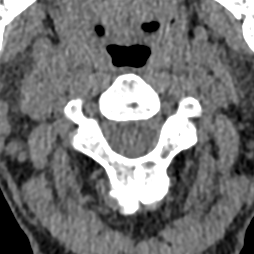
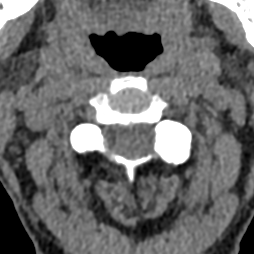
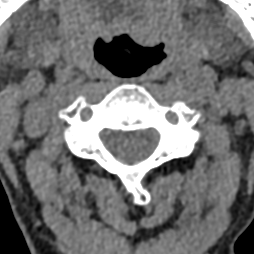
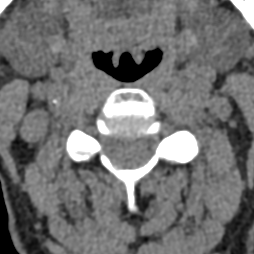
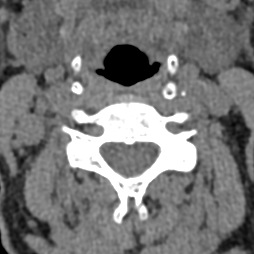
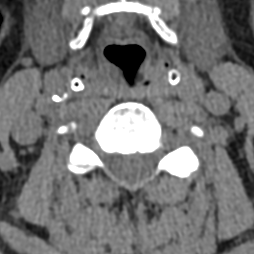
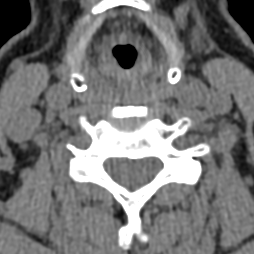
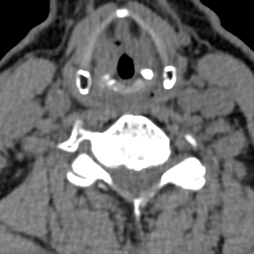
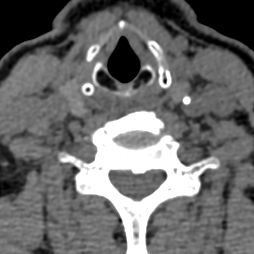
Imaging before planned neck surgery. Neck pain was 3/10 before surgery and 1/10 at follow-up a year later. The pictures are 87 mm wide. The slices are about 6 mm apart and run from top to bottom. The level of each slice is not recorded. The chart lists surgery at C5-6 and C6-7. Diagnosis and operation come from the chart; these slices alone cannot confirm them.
Study: This is an axial CT of the neck.
The clinical diagnosis was spondylosis of the cervical spine. Treatment: anterior cervical discectomy and fusion (ACDF).